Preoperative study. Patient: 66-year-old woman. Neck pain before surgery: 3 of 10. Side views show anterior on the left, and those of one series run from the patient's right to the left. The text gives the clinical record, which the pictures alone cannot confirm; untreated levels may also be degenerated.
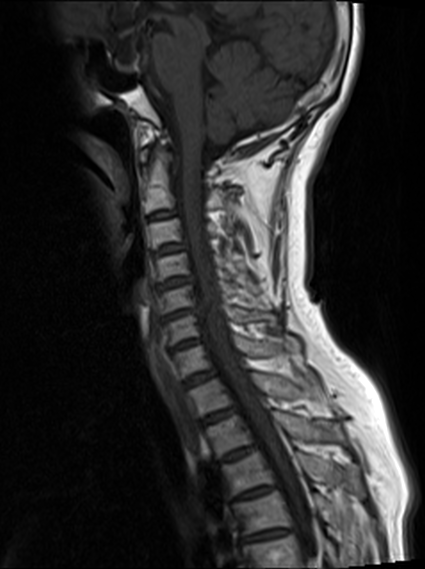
Image 1: T1-weighted MRI in the sagittal plane.
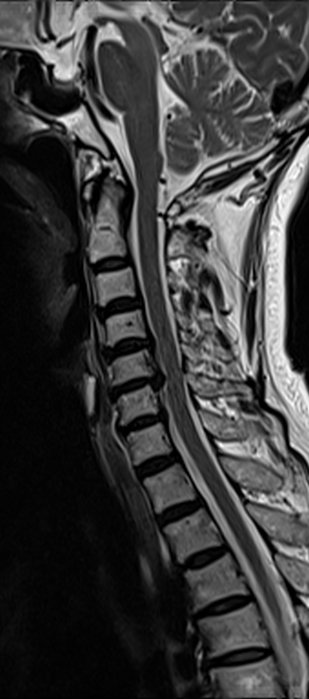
Image 2: sagittal T2 MRI.
The clinical diagnosis was spondylosis of the cervical spine. The levels chosen for surgery are C4/C5, C5/C6 and C6/C7. Surgery was anterior discectomy and fusion at C4/C5, C5/C6 and C6/C7.